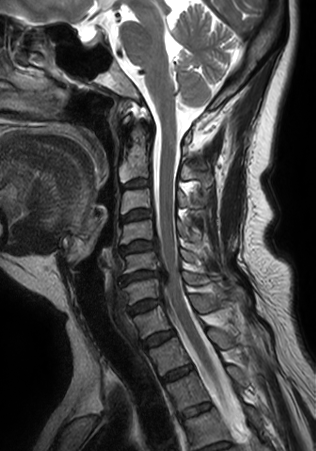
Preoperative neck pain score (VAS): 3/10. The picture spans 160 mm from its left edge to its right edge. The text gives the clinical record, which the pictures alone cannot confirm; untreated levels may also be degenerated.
- Sagittal T2 MRI of the cervical spine.
- Clinical diagnosis: symptomatic cervical spondylosis.
- One disc level was treated: C5-6.